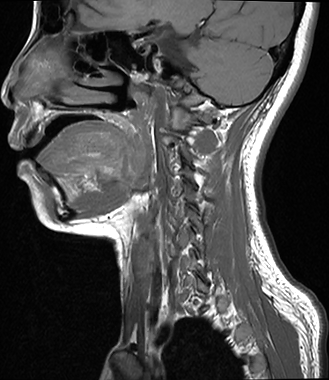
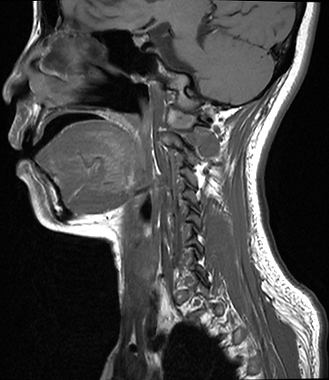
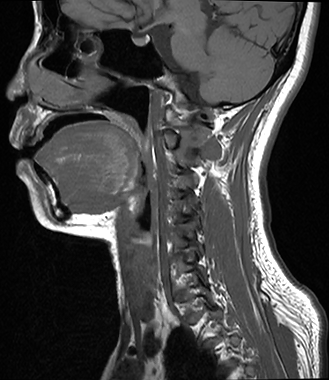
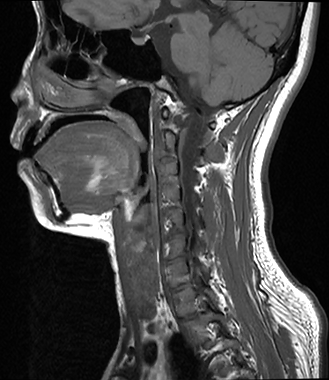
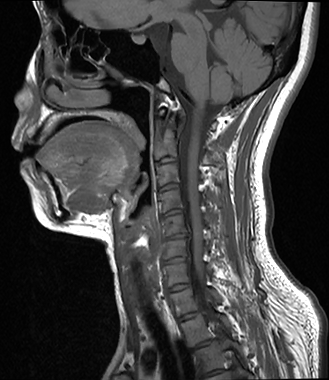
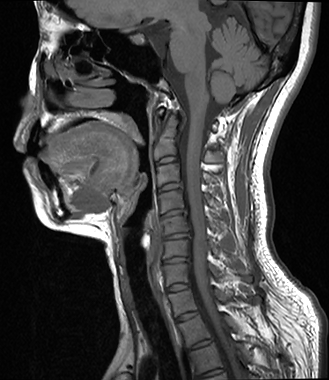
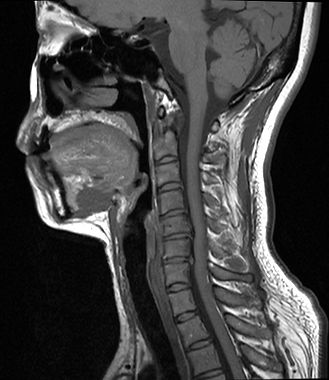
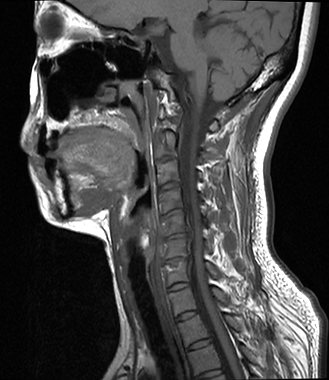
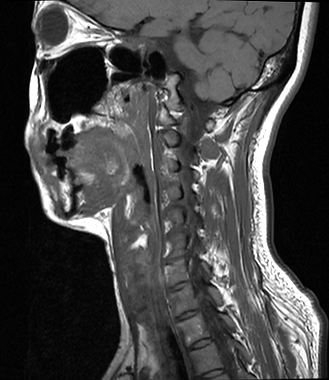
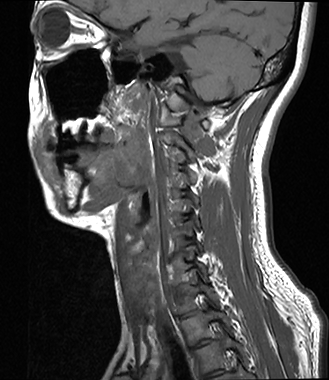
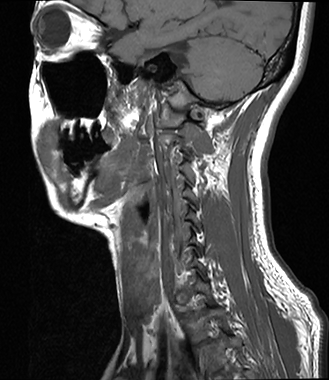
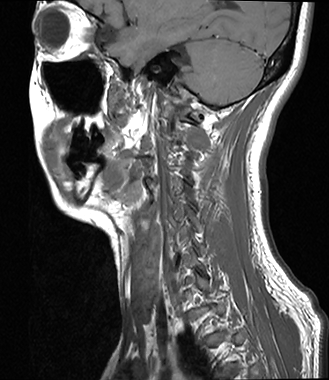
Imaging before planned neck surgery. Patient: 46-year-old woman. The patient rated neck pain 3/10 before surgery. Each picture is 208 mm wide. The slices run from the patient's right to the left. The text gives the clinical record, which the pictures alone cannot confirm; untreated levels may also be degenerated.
{"study": "T1-weighted MRI in the sagittal plane", "clinical_diagnosis": "spondylosis of the cervical spine", "levels": ["C4-5", "C5-6", "C6-7"], "operation": "anterior cervical discectomy and fusion (ACDF)"}